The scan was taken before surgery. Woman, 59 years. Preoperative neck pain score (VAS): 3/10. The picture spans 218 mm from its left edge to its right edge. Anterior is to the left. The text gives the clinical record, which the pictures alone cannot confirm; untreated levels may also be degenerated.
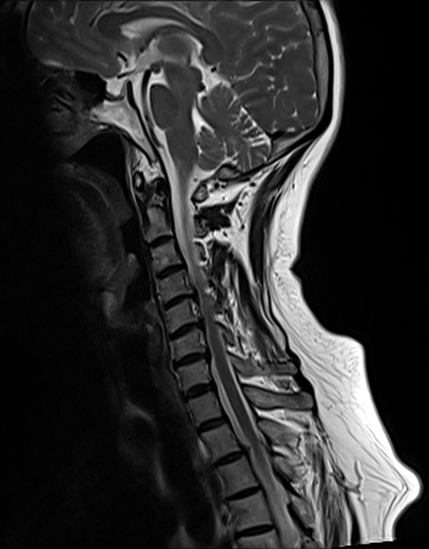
{"study": "T2-weighted MRI in the sagittal plane", "clinical_diagnosis": "symptomatic cervical spondylosis", "levels": ["C4-5", "C5-6"], "operation": "anterior discectomy and fusion"}